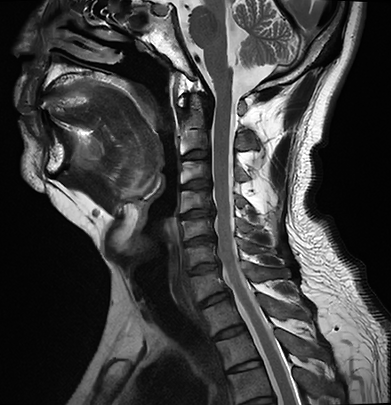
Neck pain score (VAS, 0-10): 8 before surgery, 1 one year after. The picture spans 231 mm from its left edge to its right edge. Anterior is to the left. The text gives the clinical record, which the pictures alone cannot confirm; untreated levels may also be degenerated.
Cervical spine, sagittal T2 MRI. The clinical diagnosis was symptomatic cervical spondylosis. The levels chosen for surgery are C5-6 and C6-7. The patient went on to anterior discectomy and fusion at C5-6 and C6-7.